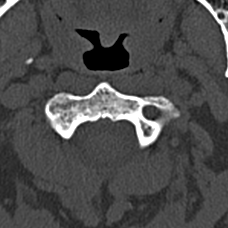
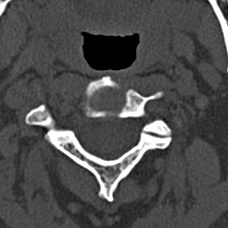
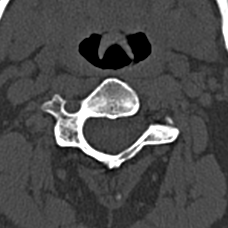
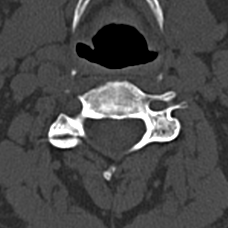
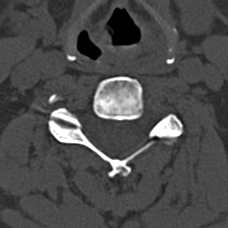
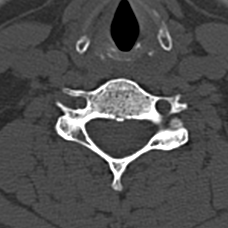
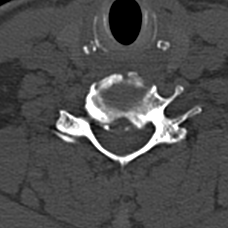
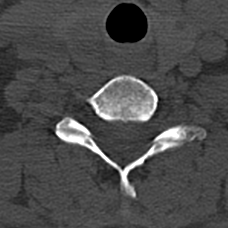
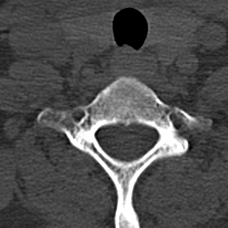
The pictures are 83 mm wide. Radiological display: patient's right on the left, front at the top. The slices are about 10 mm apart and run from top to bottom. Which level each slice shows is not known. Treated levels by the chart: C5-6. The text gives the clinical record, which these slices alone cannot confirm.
- Transverse CT of the cervical spine.
- The patient has spondylosis of the cervical spine.
- The patient went on to ACDF.